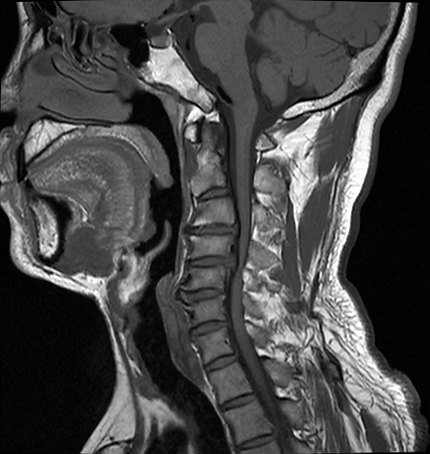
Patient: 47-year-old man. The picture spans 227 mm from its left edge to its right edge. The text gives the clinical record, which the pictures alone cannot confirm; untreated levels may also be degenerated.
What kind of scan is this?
This is a sagittal T1-weighted MRI of the neck.
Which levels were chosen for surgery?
C4/C5.
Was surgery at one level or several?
One level.
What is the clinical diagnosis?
Symptomatic cervical spondylosis.
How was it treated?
Surgery was anterior cervical discectomy and fusion at C4/C5.